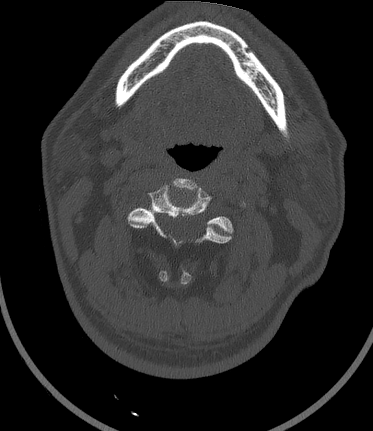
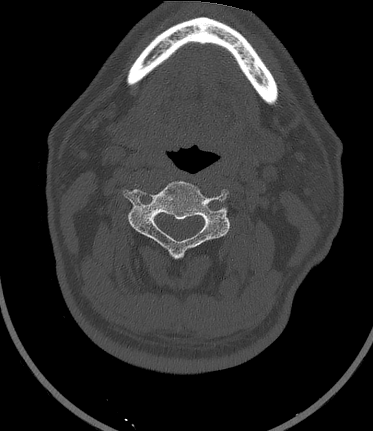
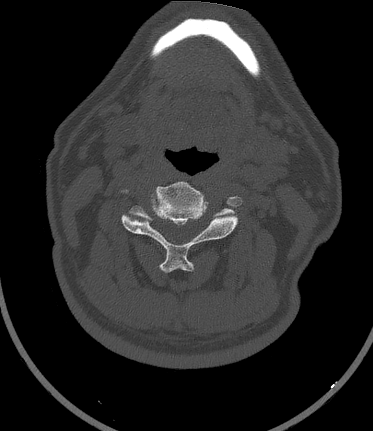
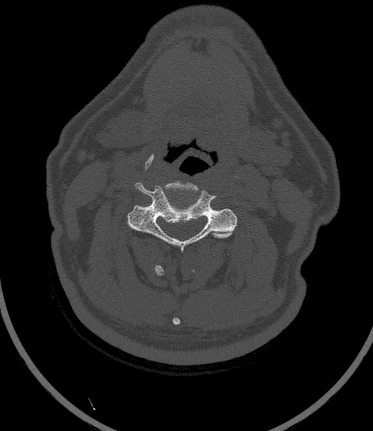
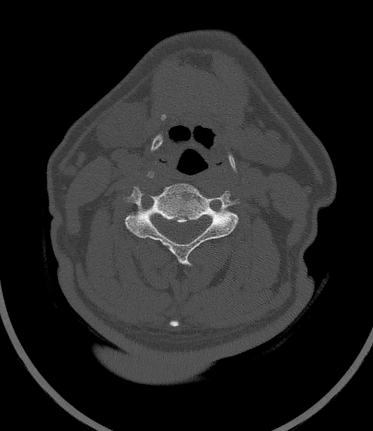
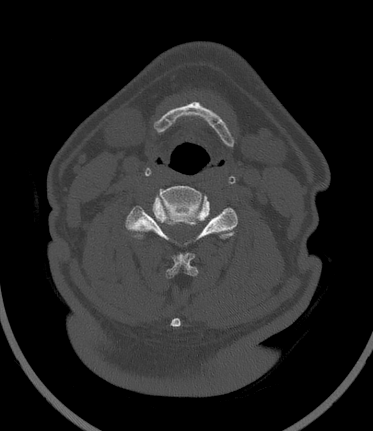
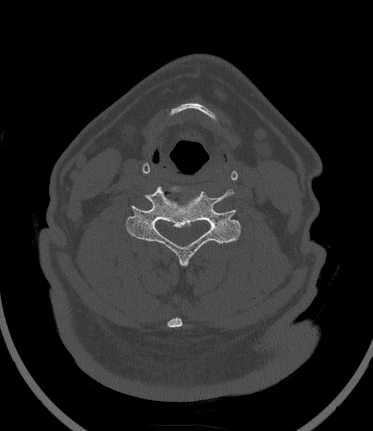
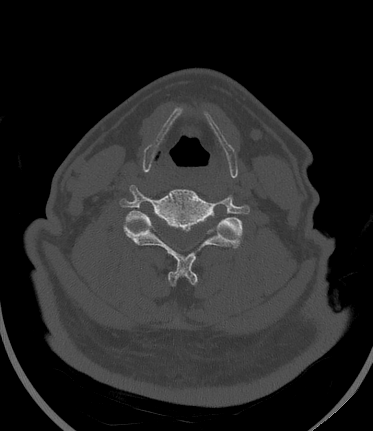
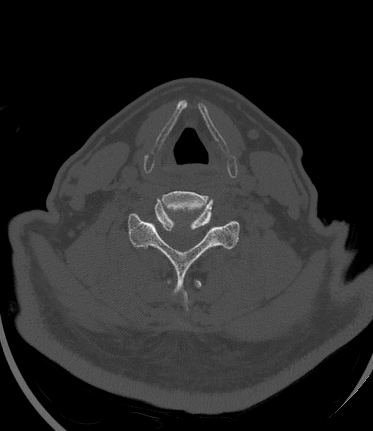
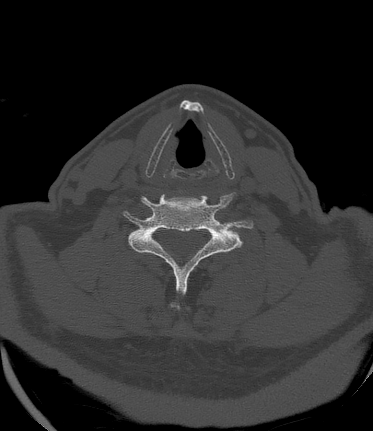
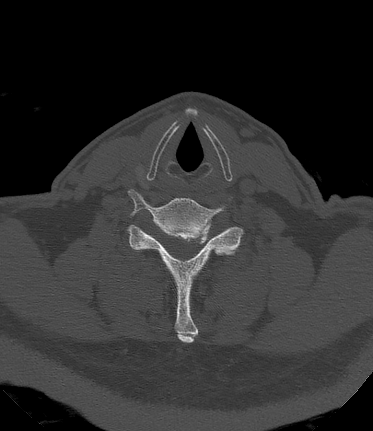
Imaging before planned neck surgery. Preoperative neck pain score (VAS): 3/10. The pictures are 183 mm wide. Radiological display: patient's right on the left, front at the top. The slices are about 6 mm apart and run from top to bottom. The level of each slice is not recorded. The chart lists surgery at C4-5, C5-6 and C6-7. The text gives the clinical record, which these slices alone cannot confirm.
- Axial CT of the cervical spine.
- Diagnosis: mixed cervical spondylotic myelopathy and radiculopathy.
- Surgery was anterior cervical corpectomy and fusion.